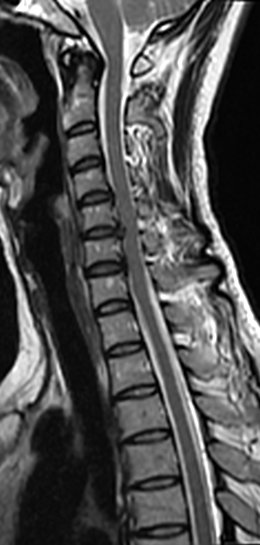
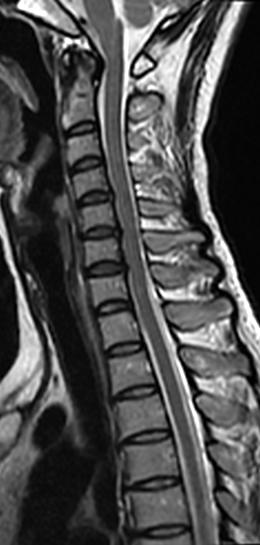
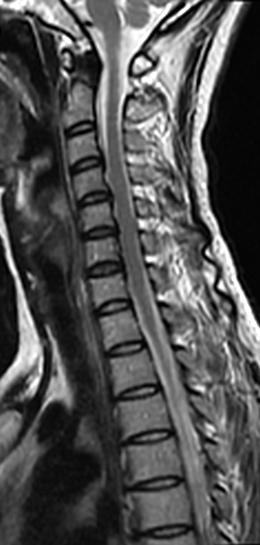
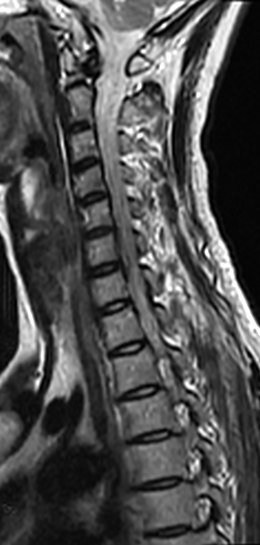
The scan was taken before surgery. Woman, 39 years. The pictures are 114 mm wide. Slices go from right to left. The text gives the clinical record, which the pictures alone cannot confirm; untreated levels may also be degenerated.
- Sagittal T2 MRI of the cervical spine.
- The clinical diagnosis was symptomatic cervical spondylosis.
- One disc level was treated: C5-6.
- Surgery was ACDF at C5-6.